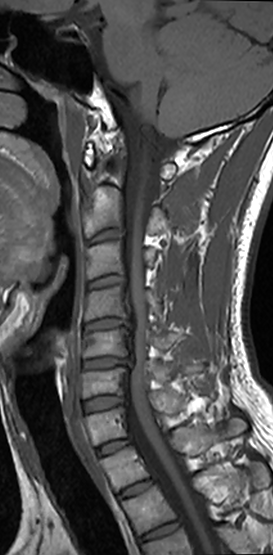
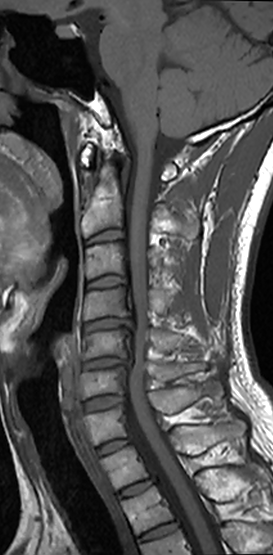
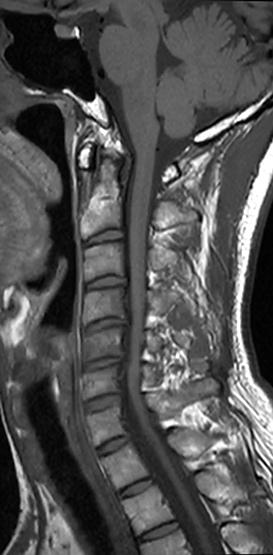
Images 1 to 3: sagittal T1 MRI.
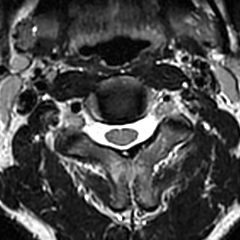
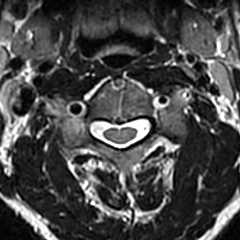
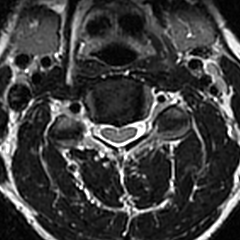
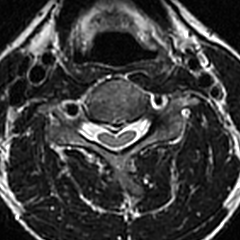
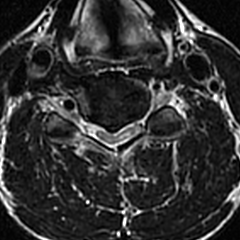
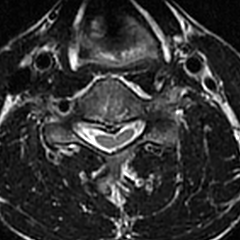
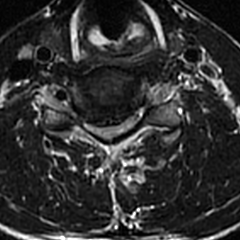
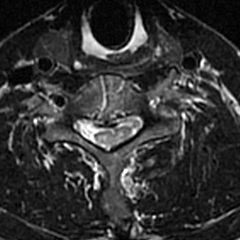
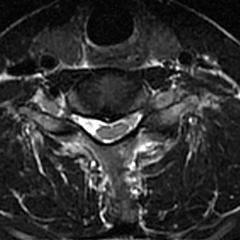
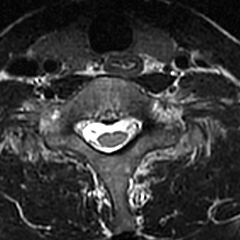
Images 4 to 13: T2-weighted MRI in the axial plane.
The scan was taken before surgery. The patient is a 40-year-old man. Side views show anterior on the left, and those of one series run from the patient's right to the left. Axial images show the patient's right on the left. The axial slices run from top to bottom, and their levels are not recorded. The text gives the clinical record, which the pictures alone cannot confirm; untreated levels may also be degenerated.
The patient has cervical spondylosis with both myelopathy and radiculopathy. Two disc levels were treated: C4/C5 and C5/C6. Treatment: ACCF of C5 (C4/C5 and C5/C6).